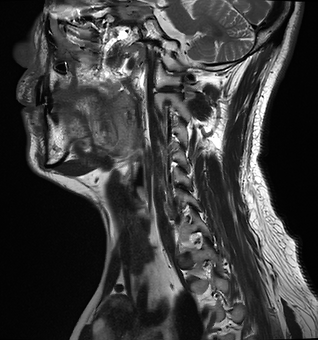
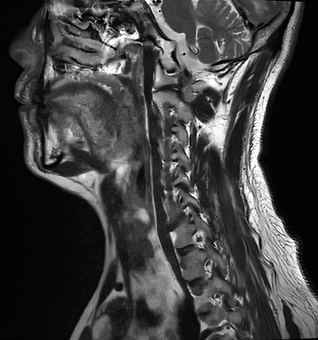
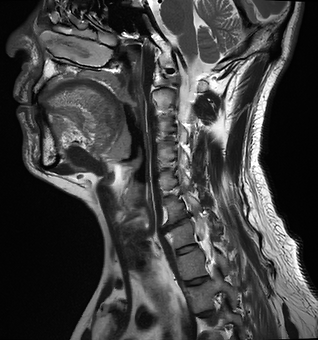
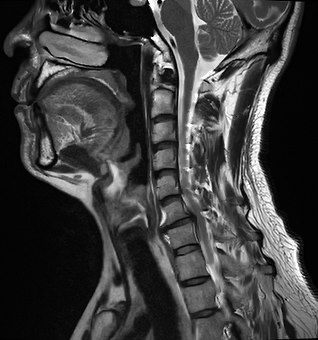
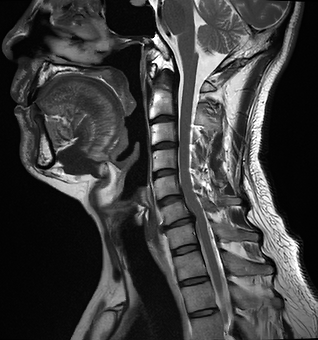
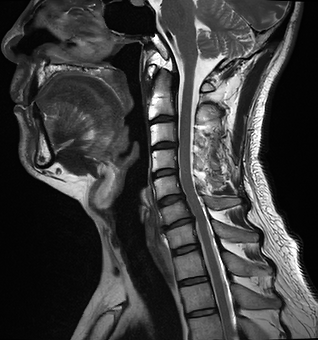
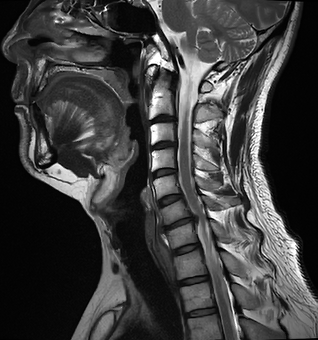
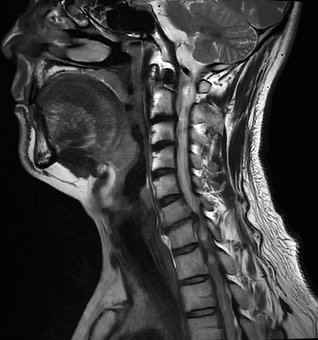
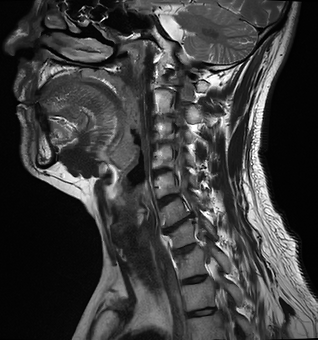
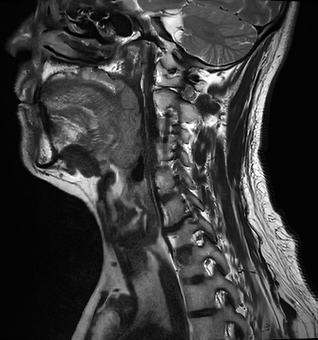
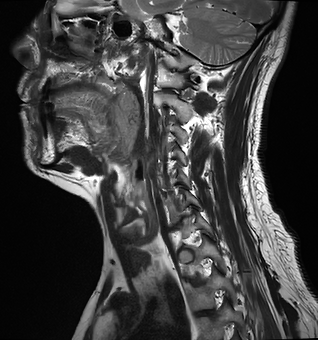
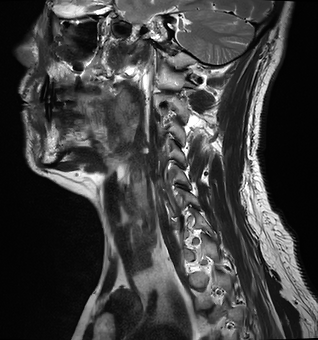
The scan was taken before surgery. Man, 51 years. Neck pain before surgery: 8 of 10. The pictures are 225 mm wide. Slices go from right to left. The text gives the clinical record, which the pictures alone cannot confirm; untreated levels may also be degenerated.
{"study": "sagittal T2-weighted MRI", "clinical_diagnosis": "symptomatic cervical spondylosis", "levels": ["C5-6", "C6-7"], "operation": "anterior cervical discectomy and fusion (ACDF)"}